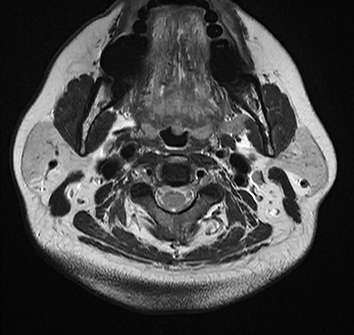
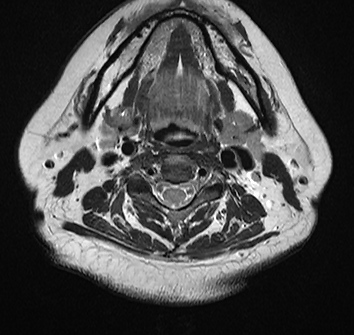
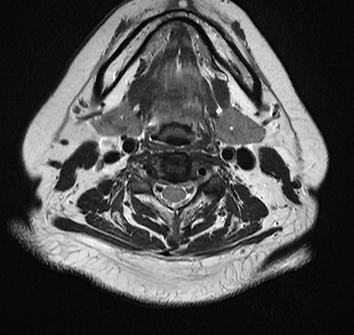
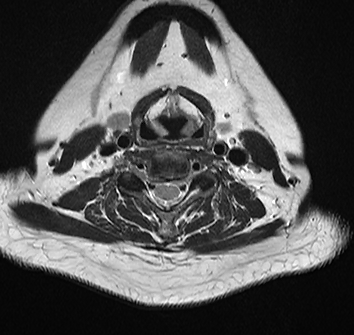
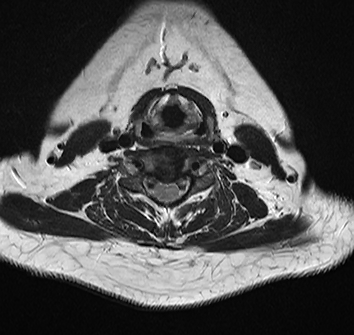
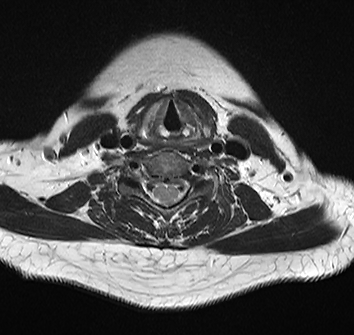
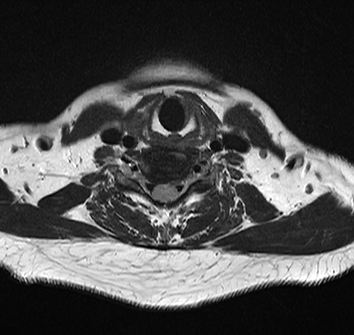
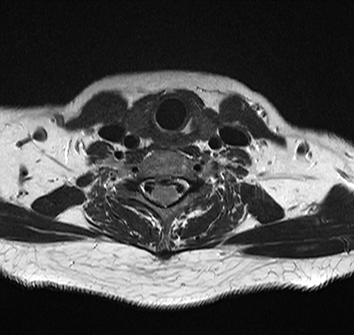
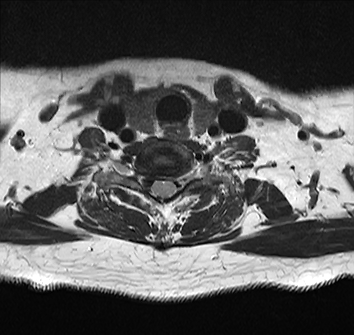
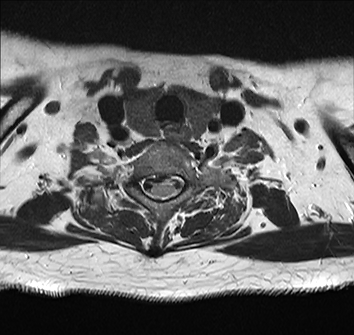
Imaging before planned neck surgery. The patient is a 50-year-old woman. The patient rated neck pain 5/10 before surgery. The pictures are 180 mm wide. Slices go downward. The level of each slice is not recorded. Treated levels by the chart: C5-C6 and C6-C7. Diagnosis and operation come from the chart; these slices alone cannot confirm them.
Cervical spine, T2-weighted MRI in the axial plane. Clinical diagnosis: spondylosis of the cervical spine.